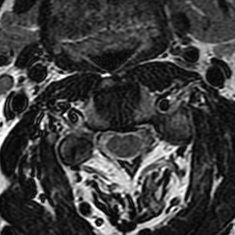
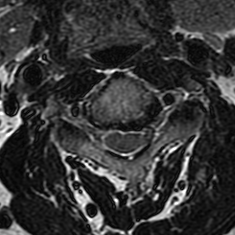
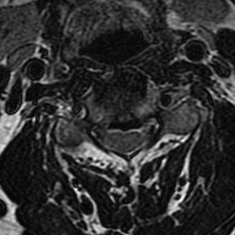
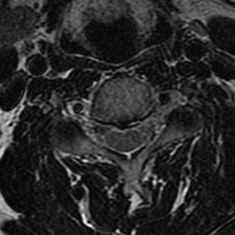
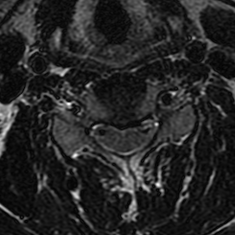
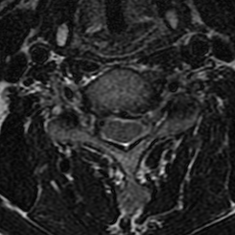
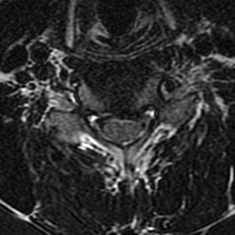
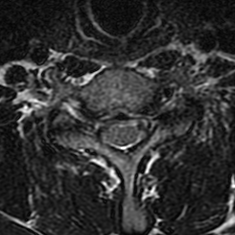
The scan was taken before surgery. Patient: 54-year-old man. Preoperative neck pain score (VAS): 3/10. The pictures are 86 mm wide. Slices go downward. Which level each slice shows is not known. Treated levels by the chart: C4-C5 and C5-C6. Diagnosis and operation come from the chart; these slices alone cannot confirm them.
- Cervical spine, transverse T2 MRI.
- The patient has cervical spondylosis.
- The patient went on to anterior cervical discectomy and fusion (ACDF).